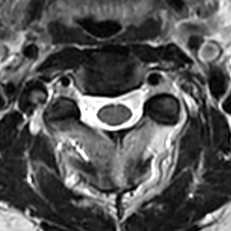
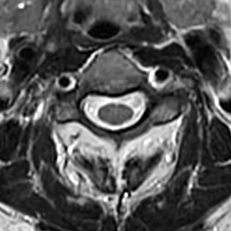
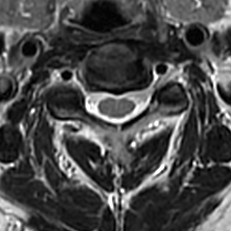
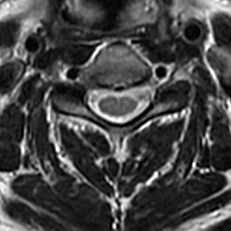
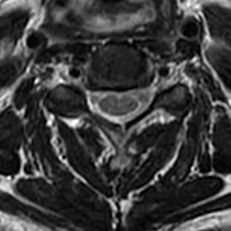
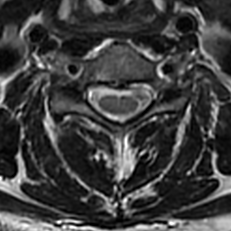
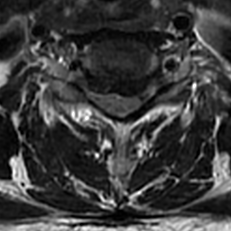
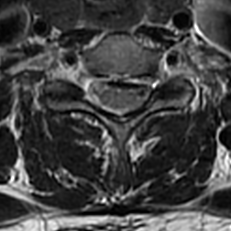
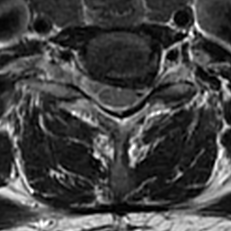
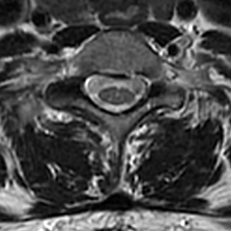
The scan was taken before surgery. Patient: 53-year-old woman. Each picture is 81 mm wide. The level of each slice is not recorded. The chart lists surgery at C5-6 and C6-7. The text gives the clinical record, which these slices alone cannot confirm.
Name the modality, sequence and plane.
T2-weighted MRI in the axial plane of the cervical spine.
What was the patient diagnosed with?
Spondylosis of the cervical spine.
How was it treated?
The patient went on to anterior discectomy and fusion.